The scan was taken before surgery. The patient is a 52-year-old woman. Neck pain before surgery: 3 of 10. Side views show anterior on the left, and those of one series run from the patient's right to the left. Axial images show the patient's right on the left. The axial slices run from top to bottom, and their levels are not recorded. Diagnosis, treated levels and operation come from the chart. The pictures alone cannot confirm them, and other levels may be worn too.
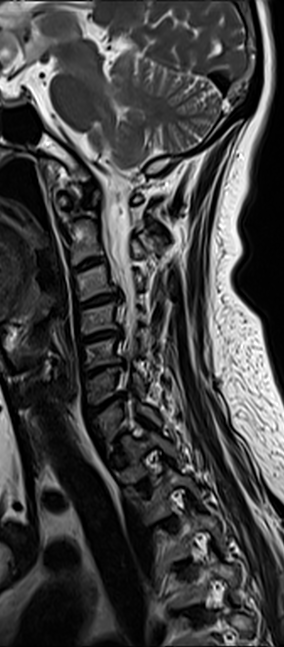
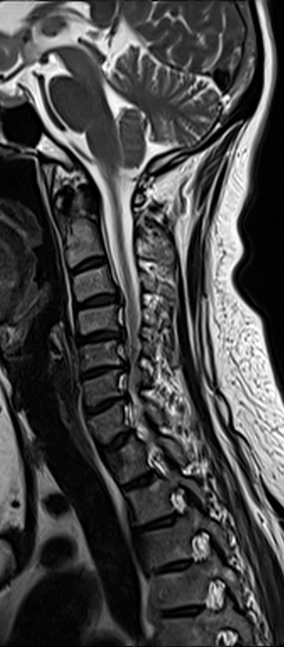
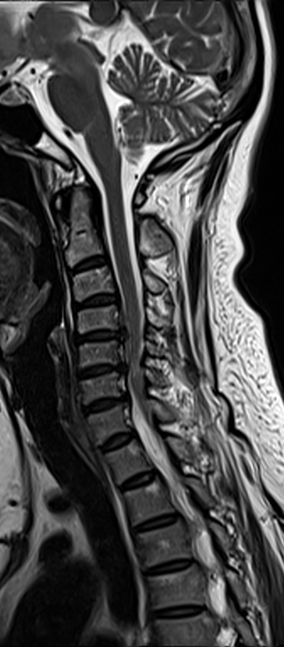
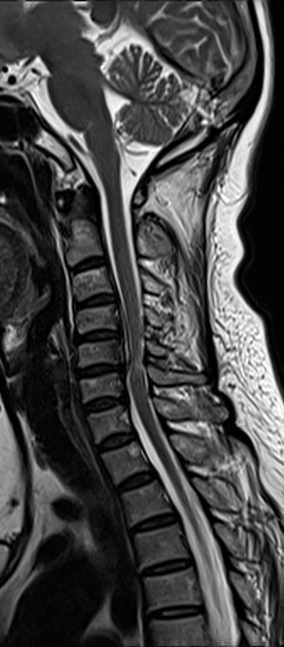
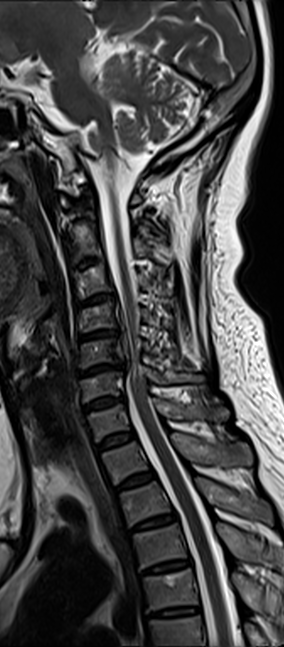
Images 1 to 5: sagittal T2 MRI.
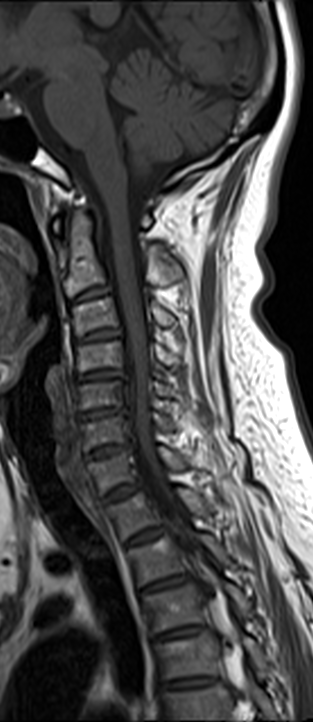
Image 6: sagittal T1 MRI.
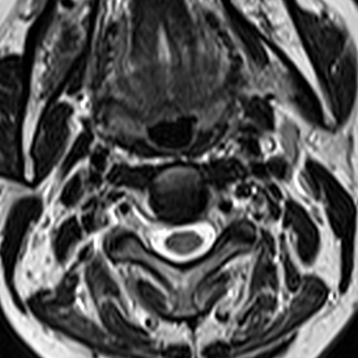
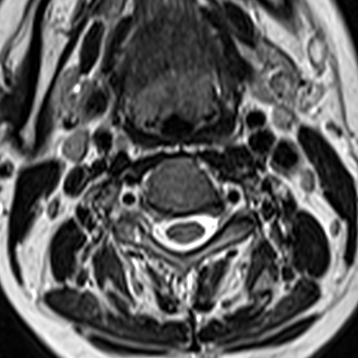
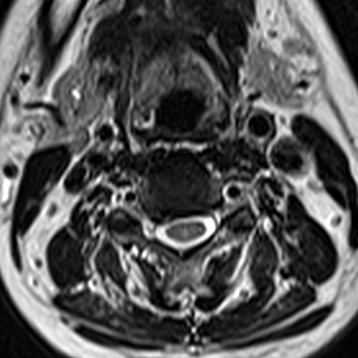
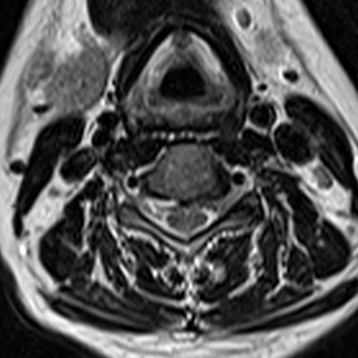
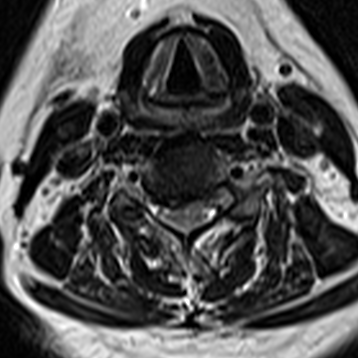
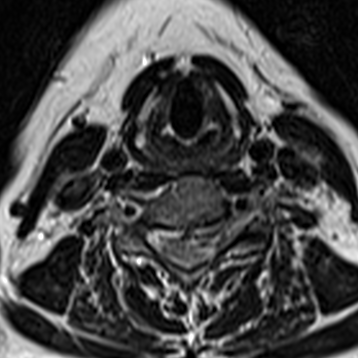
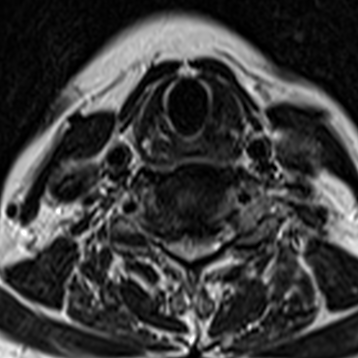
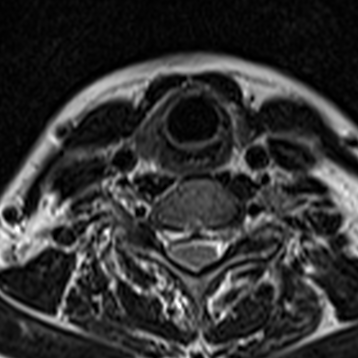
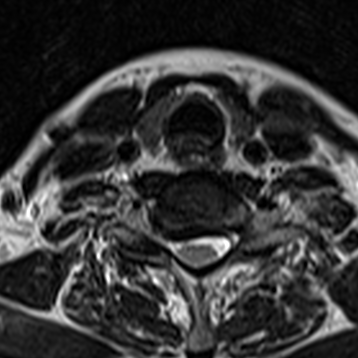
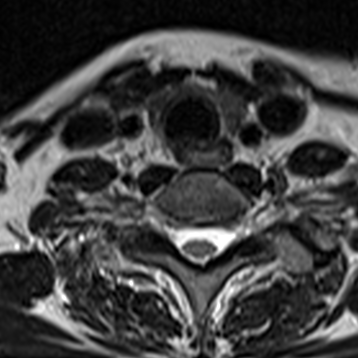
Images 7 to 16: transverse T2 MRI.
Diagnosis: spondylosis of the cervical spine. The levels chosen for surgery are C4-5 and C5-6. The patient went on to anterior cervical discectomy and fusion (ACDF) at C4-5 and C5-6.